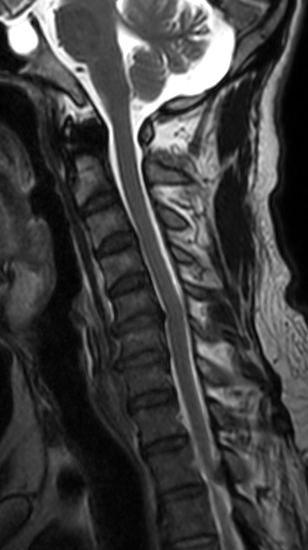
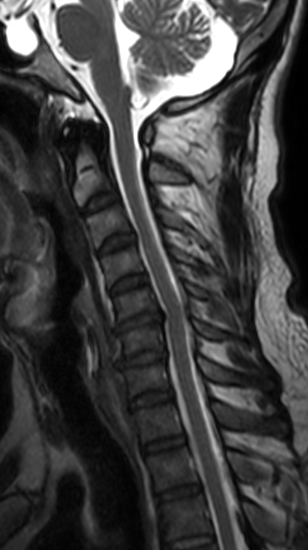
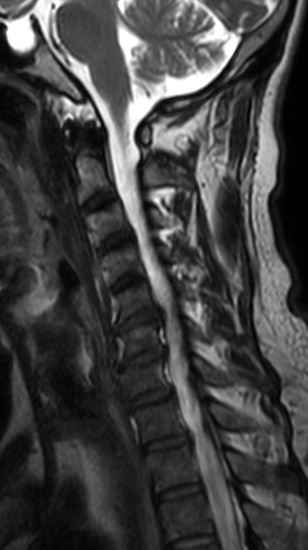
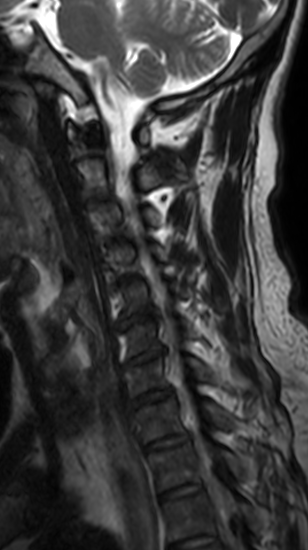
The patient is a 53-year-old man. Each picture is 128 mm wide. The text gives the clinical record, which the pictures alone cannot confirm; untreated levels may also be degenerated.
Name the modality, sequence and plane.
T2-weighted MRI in the sagittal plane of the cervical spine.
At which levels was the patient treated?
C5-6 and C6-7.
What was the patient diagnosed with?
Cervical spondylosis.
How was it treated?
Treatment: anterior cervical discectomy and fusion, C5-6 and C6-7.